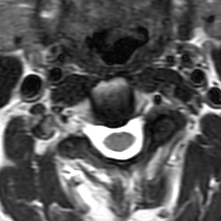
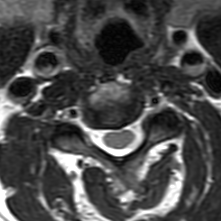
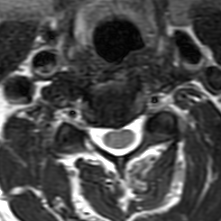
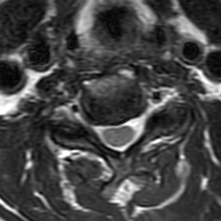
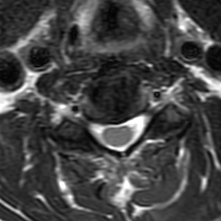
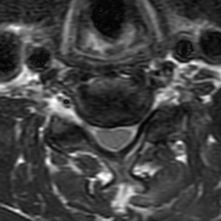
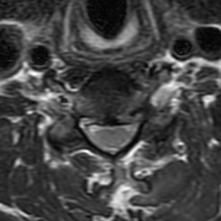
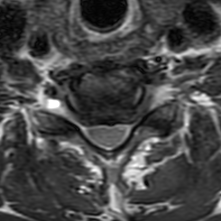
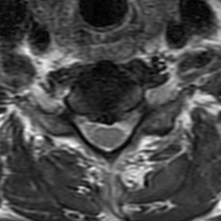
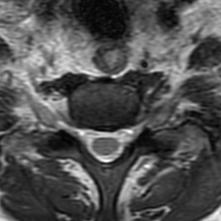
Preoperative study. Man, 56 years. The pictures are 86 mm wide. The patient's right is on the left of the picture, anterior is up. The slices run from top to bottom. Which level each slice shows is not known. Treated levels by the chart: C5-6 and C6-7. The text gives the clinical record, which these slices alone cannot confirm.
{"study": "axial T2-weighted MRI", "clinical_diagnosis": "cervical spondylosis", "operation": "anterior cervical discectomy and fusion (ACDF)"}